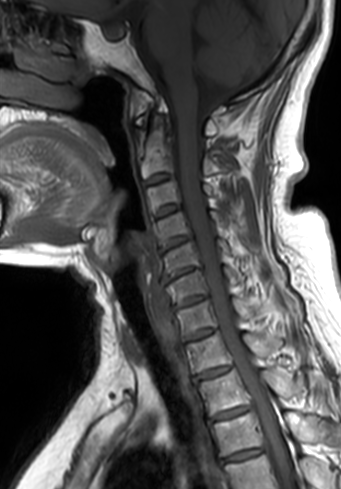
Image 1: sagittal T1 MRI.
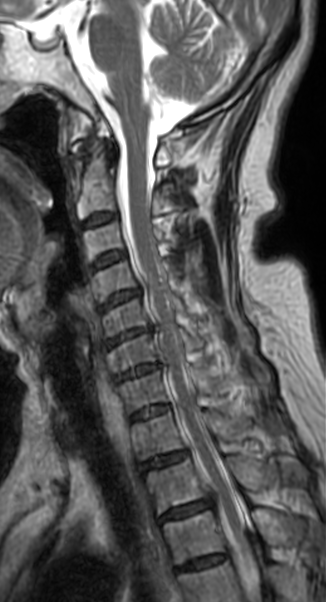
Image 2: T2-weighted MRI in the sagittal plane.
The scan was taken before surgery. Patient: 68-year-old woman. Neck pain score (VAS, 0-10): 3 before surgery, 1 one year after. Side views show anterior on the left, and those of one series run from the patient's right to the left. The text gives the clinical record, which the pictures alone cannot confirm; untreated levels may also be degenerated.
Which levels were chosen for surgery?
C5/C6 and C6/C7.
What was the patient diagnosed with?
Spondylosis of the cervical spine.
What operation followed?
Treatment: anterior discectomy and fusion, C5/C6 and C6/C7.